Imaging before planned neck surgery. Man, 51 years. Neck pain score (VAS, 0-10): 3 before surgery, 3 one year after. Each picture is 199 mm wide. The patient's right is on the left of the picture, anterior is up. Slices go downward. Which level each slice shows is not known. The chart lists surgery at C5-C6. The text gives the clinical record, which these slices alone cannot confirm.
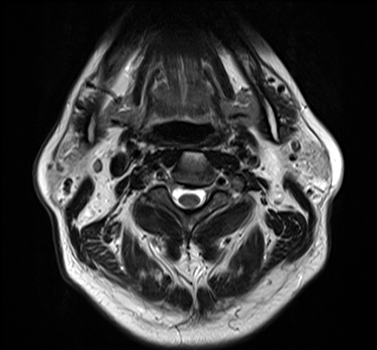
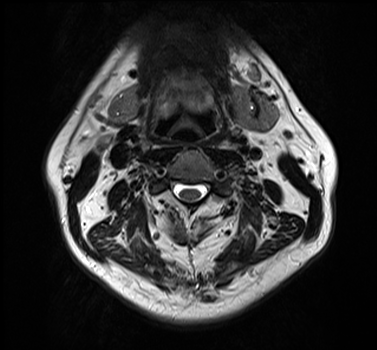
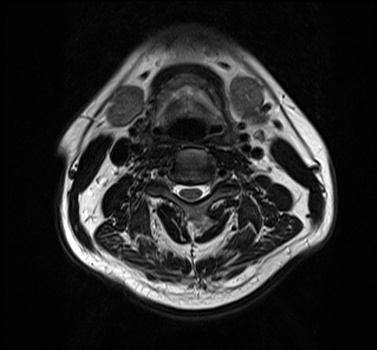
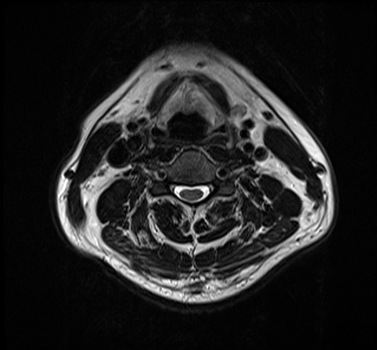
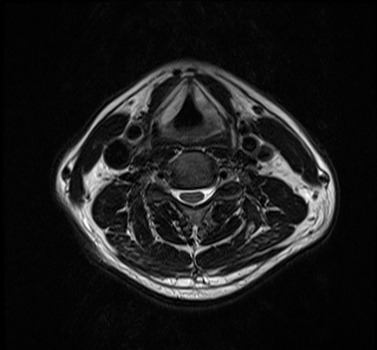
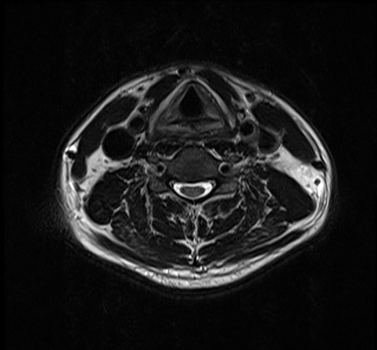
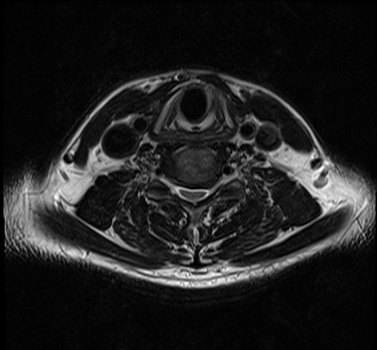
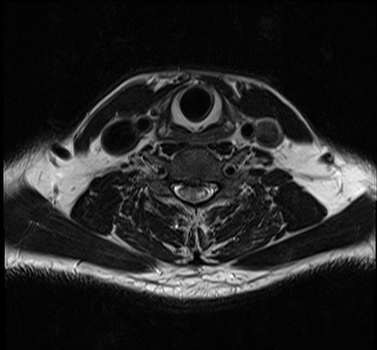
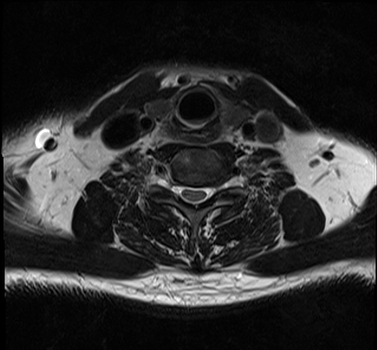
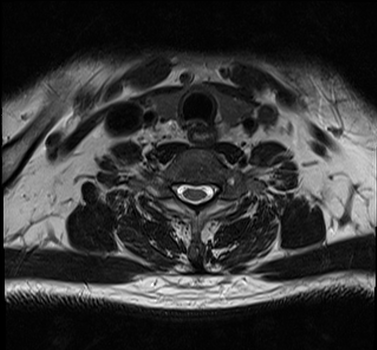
T2-weighted MRI in the axial plane of the cervical spine. Clinical diagnosis: cervical spondylosis.